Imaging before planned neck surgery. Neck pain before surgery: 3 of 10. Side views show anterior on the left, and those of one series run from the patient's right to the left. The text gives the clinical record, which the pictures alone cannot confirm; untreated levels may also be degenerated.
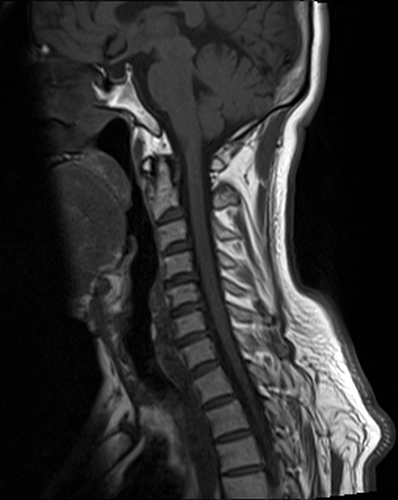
Image 1: sagittal T1-weighted MRI.
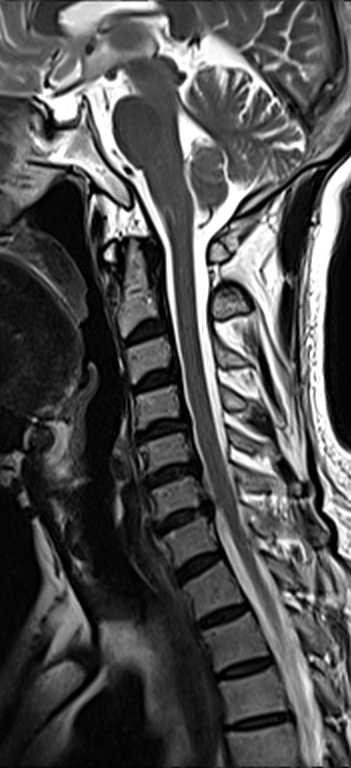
Image 2: T2-weighted MRI in the sagittal plane.
Diagnosis: cervical spondylosis. Two disc levels were treated: C5-6 and C6-7.